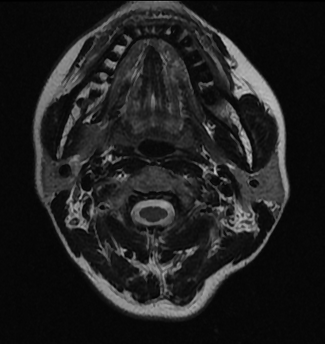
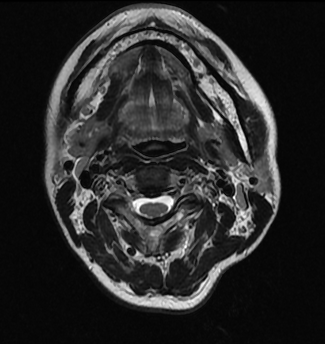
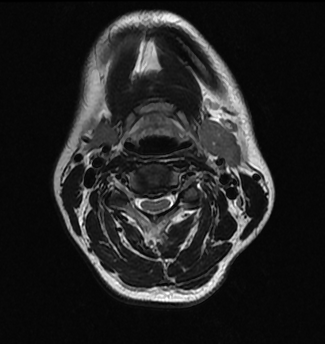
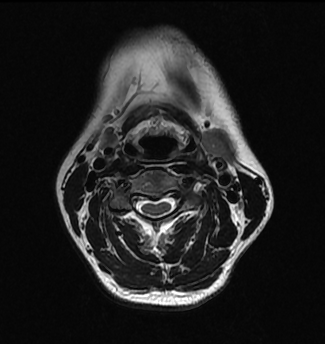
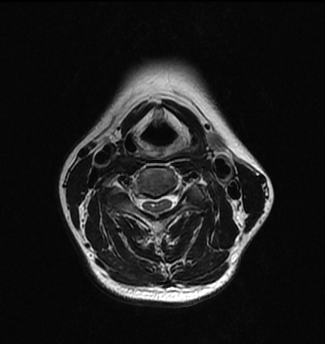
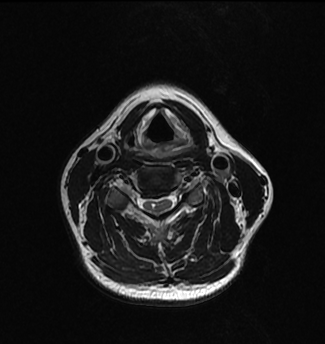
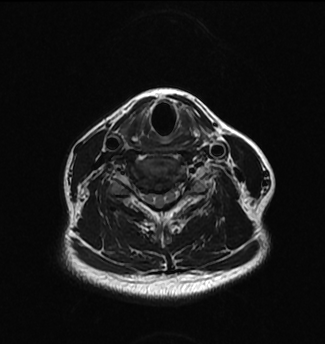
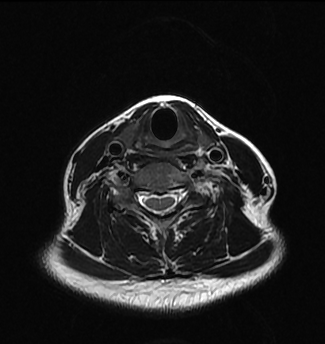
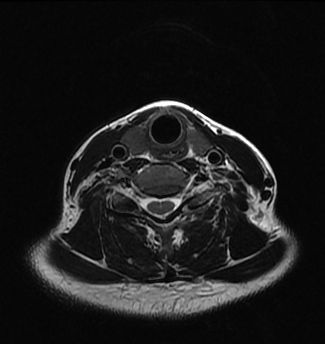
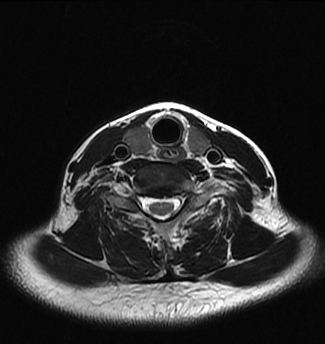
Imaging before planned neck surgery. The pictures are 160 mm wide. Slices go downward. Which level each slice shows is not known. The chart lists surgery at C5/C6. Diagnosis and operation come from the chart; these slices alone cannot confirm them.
- Cervical spine, T2-weighted MRI in the axial plane.
- The clinical diagnosis was spondylosis of the cervical spine.
- The patient went on to anterior discectomy and fusion.